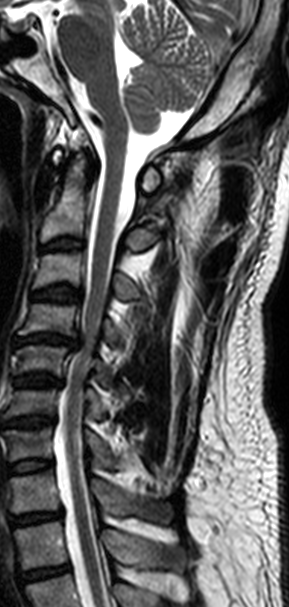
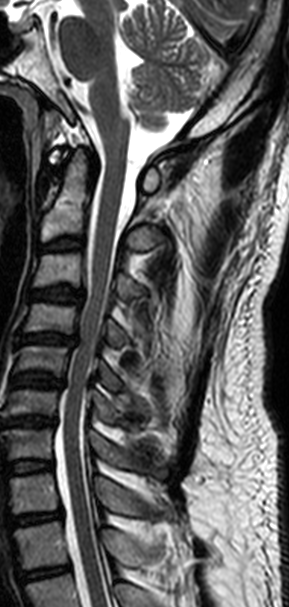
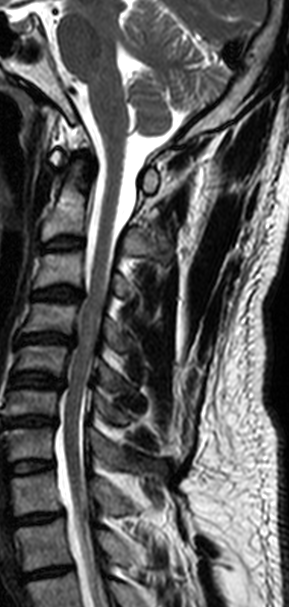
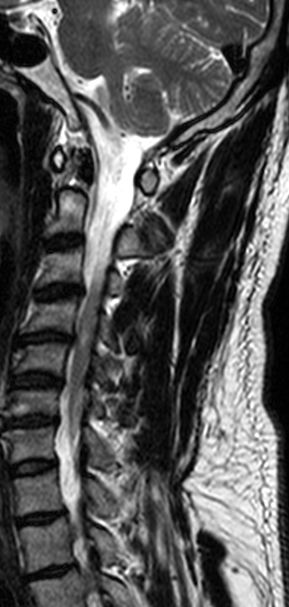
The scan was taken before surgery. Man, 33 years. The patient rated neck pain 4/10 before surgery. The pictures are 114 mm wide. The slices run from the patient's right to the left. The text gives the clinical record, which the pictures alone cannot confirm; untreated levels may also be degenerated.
Study: Cervical spine, T2-weighted MRI in the sagittal plane.
The patient has spondylosis of the cervical spine. The levels chosen for surgery are C3/C4, C4/C5 and C5/C6.